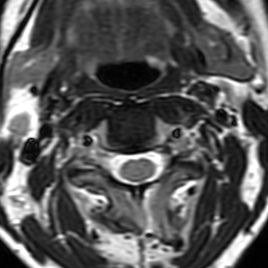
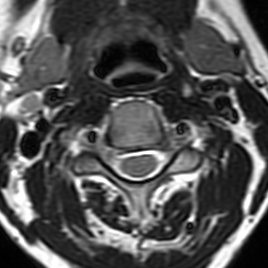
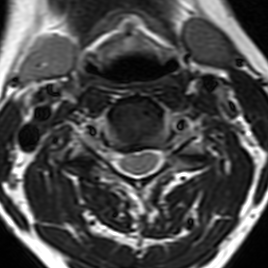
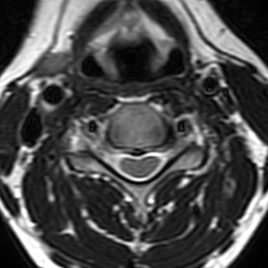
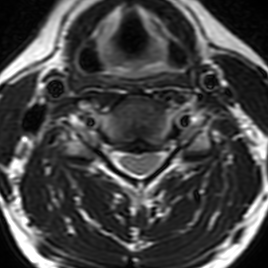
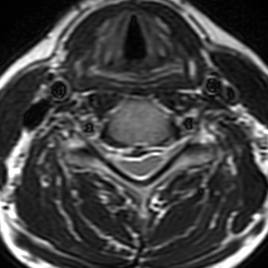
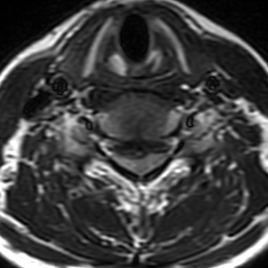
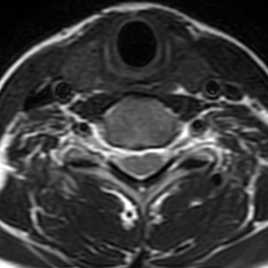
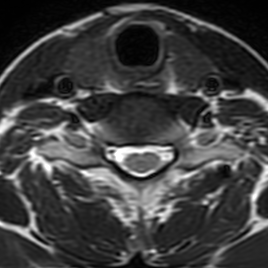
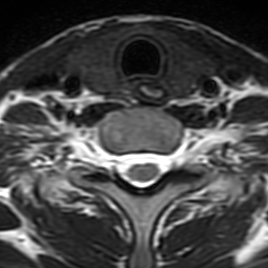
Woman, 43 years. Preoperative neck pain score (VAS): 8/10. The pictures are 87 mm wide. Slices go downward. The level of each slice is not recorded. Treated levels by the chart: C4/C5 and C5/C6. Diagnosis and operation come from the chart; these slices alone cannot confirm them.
Cervical spine, T2-weighted MRI in the axial plane. Clinical diagnosis: cervical spondylosis with both myelopathy and radiculopathy. Surgery was anterior cervical discectomy and fusion (ACDF).